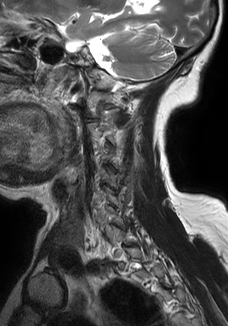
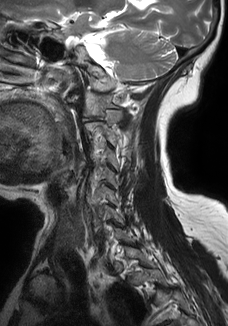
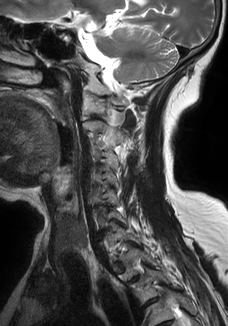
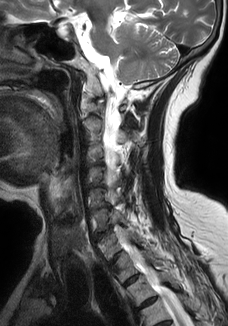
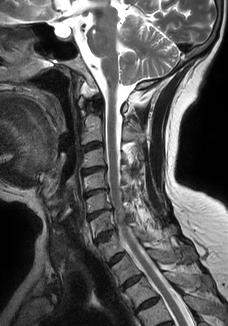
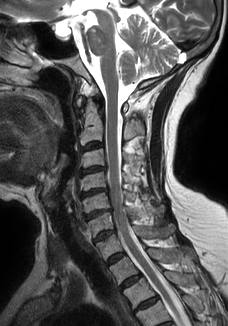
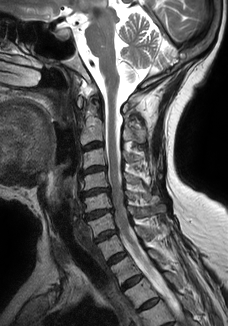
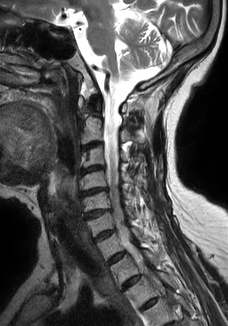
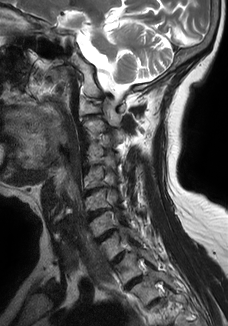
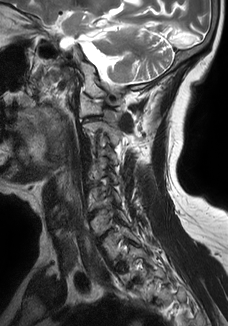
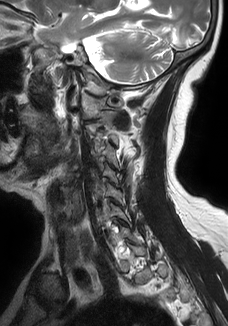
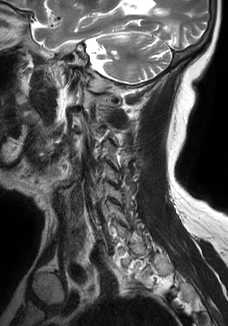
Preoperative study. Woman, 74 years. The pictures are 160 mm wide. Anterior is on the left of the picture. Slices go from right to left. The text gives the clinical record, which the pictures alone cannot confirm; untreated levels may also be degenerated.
Study: This is a T2-weighted MRI in the sagittal plane of the neck.
Clinical diagnosis: spondylosis of the cervical spine. One disc level was treated: C5-6. The patient went on to anterior discectomy and fusion at C5-6.